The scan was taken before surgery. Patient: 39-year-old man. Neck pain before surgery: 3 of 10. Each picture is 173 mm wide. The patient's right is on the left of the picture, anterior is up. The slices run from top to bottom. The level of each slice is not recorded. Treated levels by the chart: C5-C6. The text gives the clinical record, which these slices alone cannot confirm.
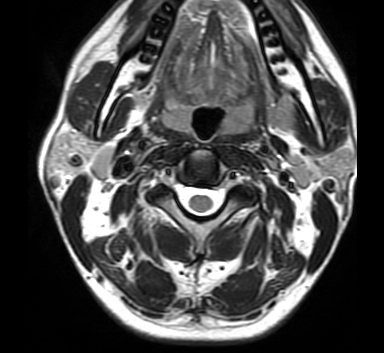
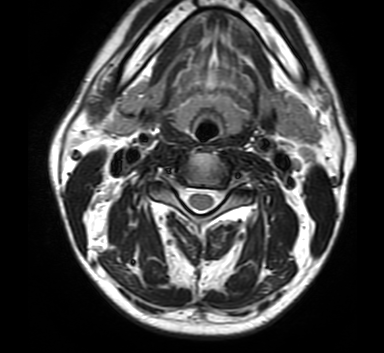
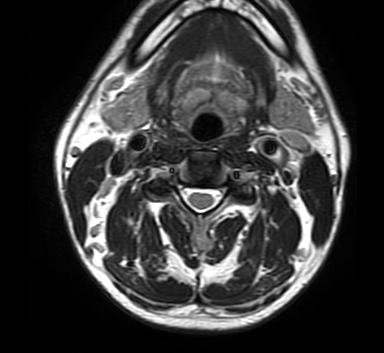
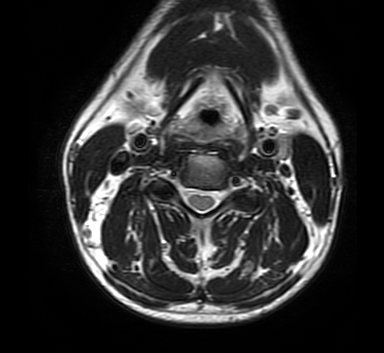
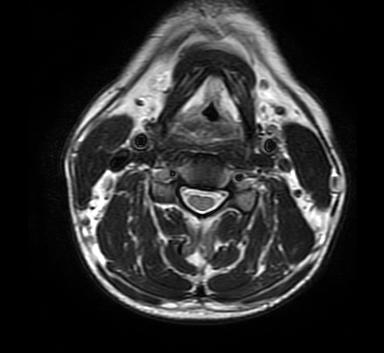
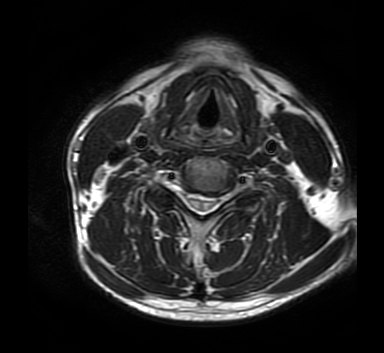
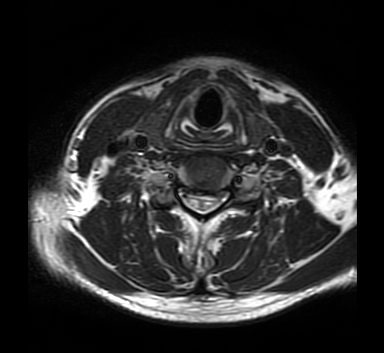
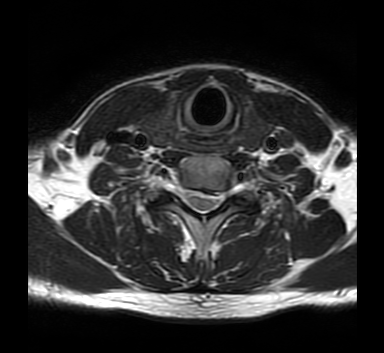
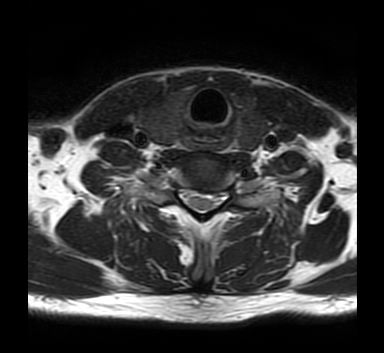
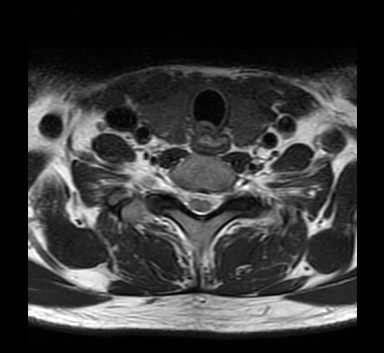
Axial T2-weighted MRI of the cervical spine. The patient has cervical spondylosis. Surgery was anterior discectomy and fusion.